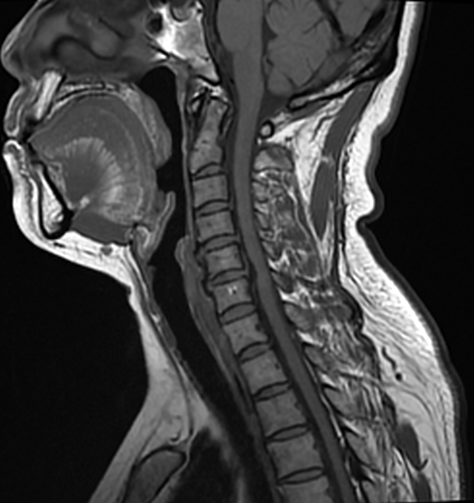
Image 1: sagittal T1-weighted MRI.
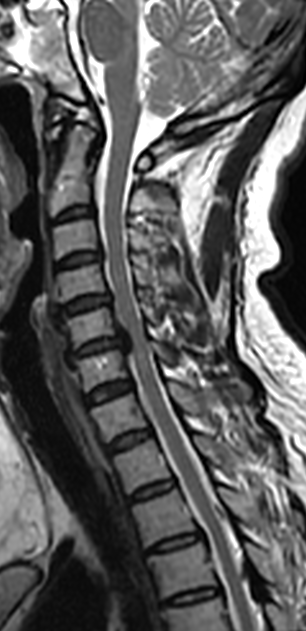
Image 2: T2-weighted MRI in the sagittal plane.
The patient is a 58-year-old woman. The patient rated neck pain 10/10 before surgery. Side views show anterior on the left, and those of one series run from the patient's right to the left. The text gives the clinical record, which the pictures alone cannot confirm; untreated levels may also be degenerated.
{"study": "cervical spine", "clinical_diagnosis": "cervical spondylosis", "levels": ["C5-6"], "operation": "ACDF"}